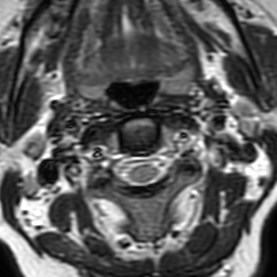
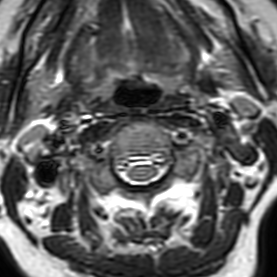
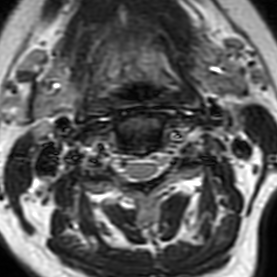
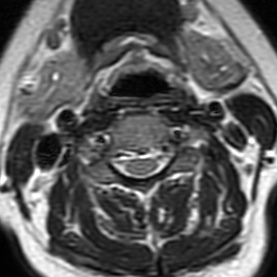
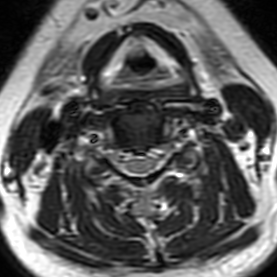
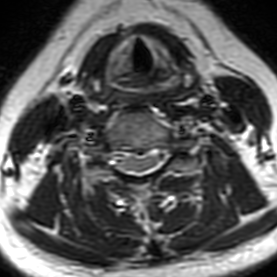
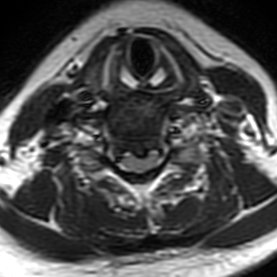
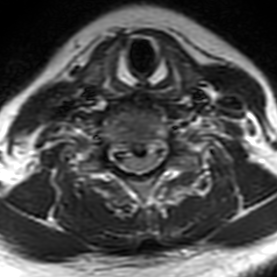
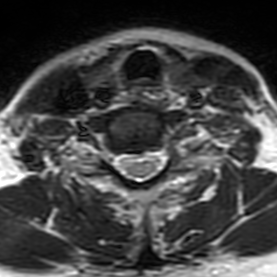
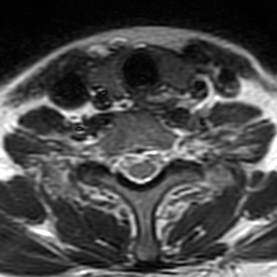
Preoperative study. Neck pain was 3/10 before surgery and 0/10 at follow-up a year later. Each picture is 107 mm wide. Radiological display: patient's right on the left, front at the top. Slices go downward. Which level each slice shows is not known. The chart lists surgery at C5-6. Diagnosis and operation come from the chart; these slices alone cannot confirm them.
- This is a transverse T2 MRI of the neck.
- Diagnosis: symptomatic cervical spondylosis.
- The patient went on to anterior cervical discectomy and fusion.